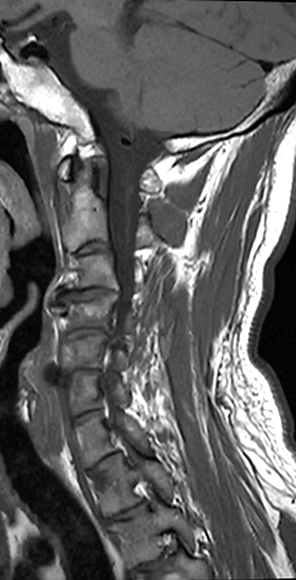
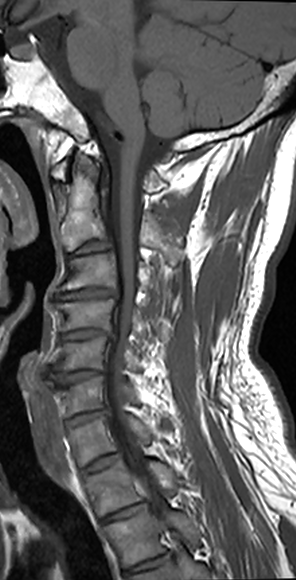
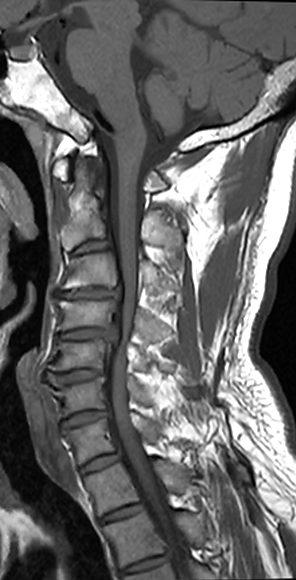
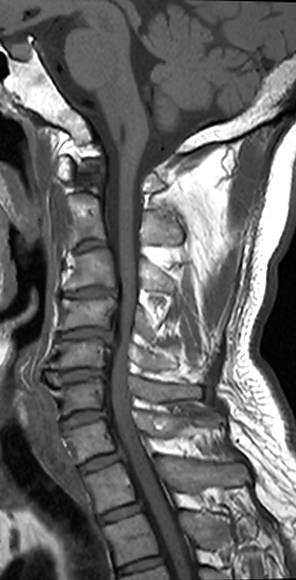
Images 1 to 4: sagittal T1 MRI.
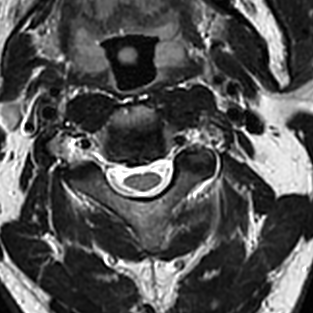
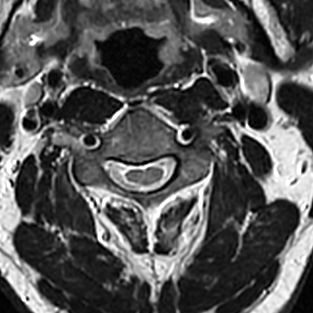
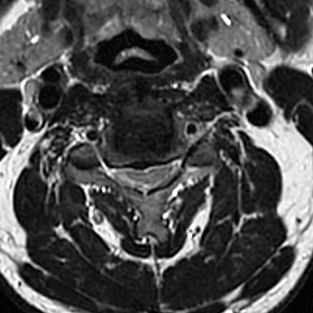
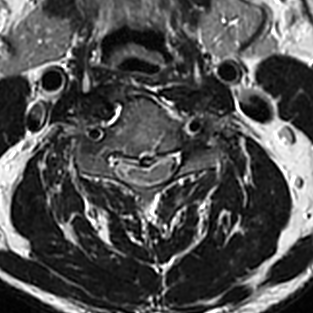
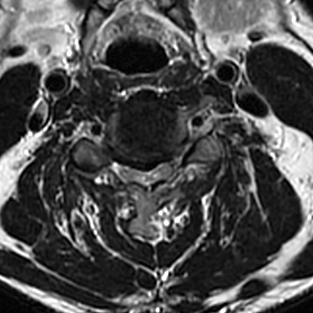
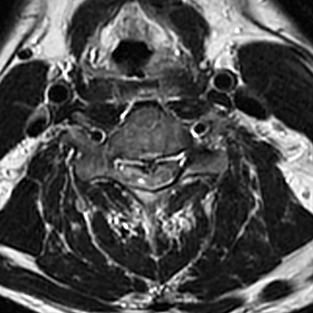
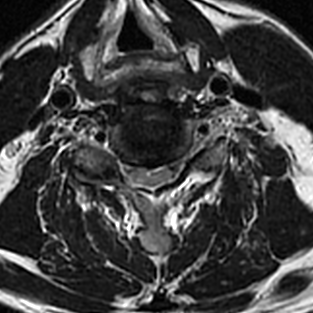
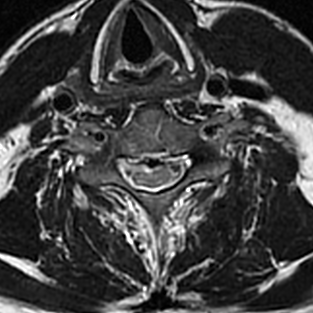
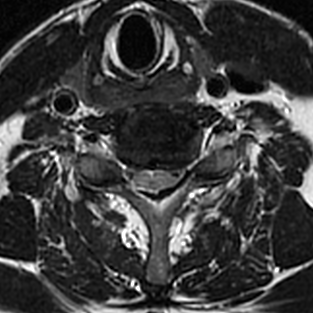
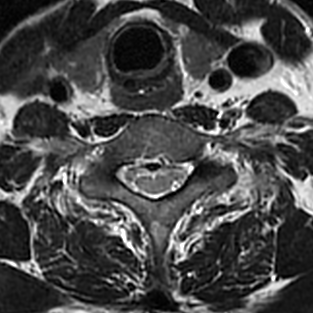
Images 5 to 14: transverse T2 MRI.
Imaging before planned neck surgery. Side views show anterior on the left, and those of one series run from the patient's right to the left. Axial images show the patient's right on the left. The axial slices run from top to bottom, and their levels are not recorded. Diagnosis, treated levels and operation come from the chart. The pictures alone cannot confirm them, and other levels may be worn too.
- The clinical diagnosis was spondylosis of the cervical spine.
- Surgery treated C4/C5.
- The patient went on to ACDF at C4/C5.